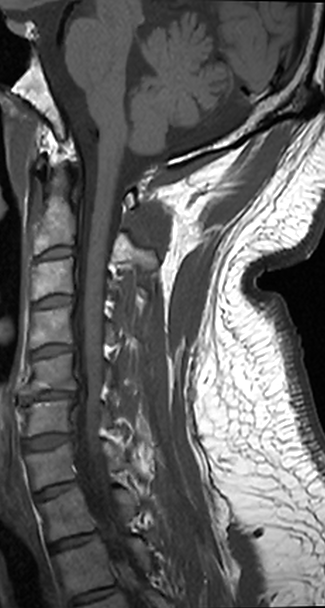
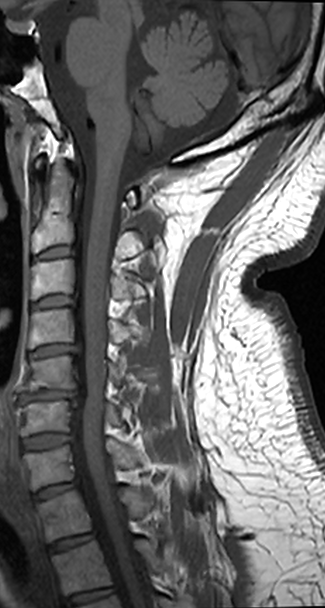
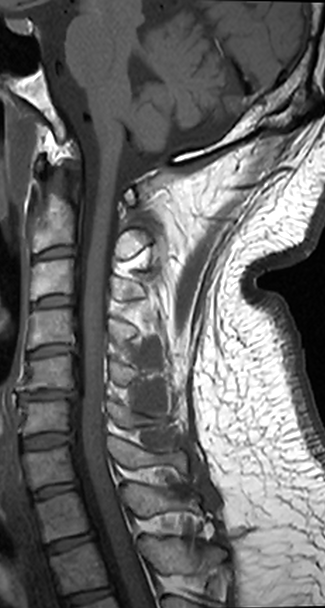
Images 1 to 3: T1-weighted MRI in the sagittal plane.
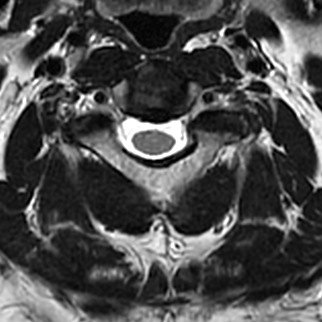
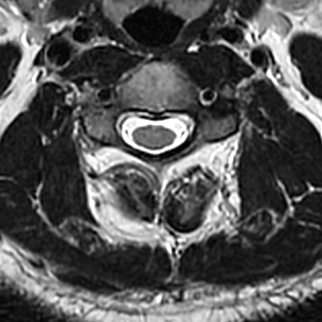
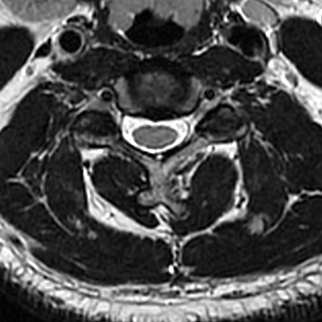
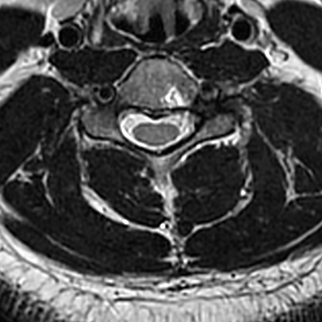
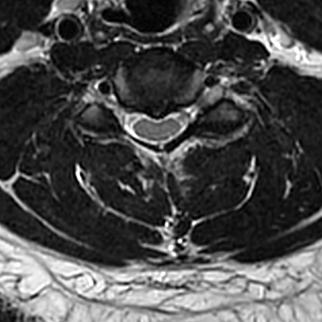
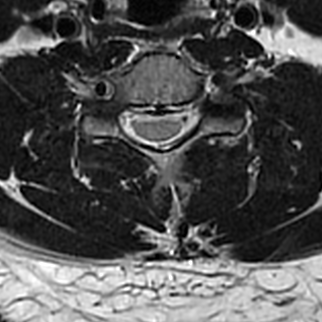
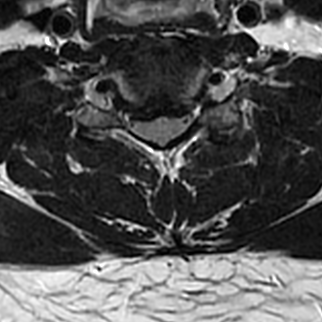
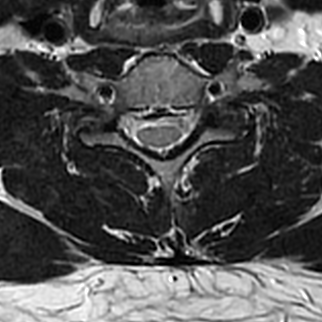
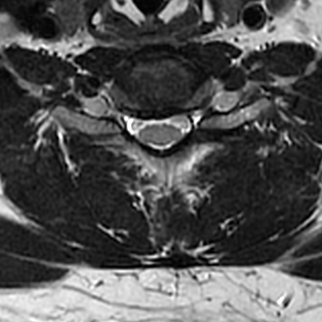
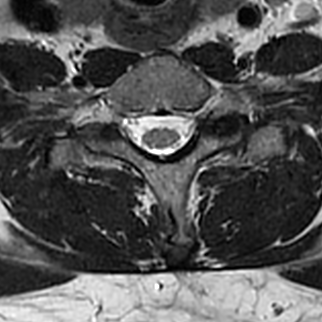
Images 4 to 13: axial T2-weighted MRI.
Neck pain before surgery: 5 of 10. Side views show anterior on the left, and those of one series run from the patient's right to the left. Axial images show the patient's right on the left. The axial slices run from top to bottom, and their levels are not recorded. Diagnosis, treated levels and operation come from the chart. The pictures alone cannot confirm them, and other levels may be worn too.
{"study": "cervical spine", "clinical_diagnosis": "spondylosis of the cervical spine", "levels": ["C5-6"], "operation": "anterior cervical discectomy and fusion (ACDF)"}